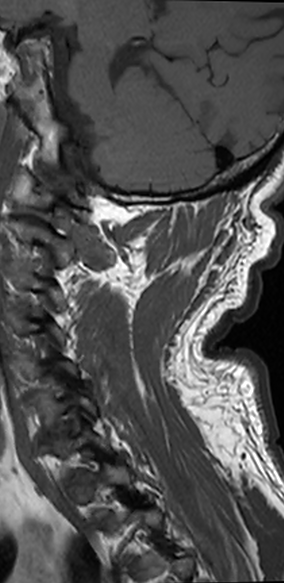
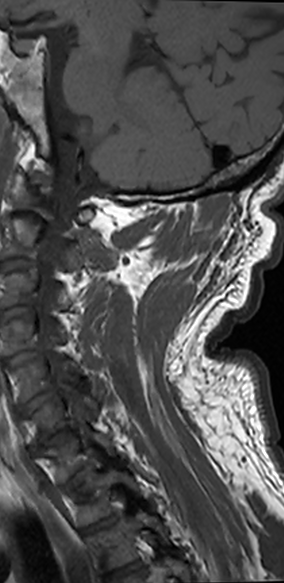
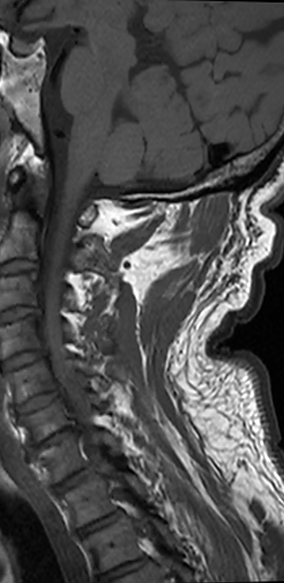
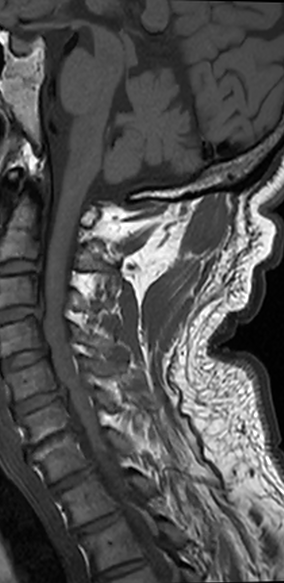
Images 1 to 4: sagittal T1-weighted MRI.
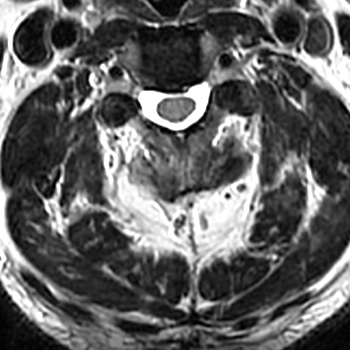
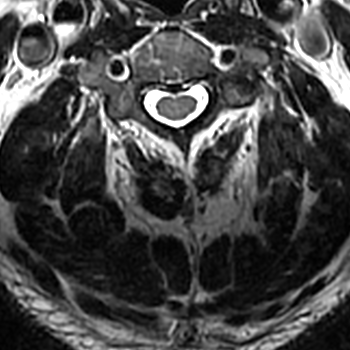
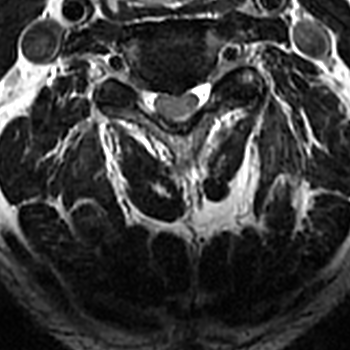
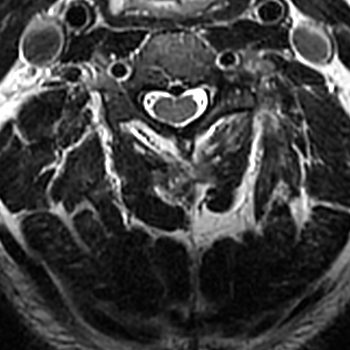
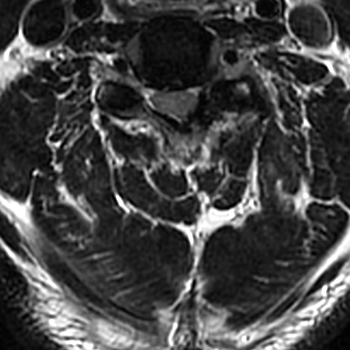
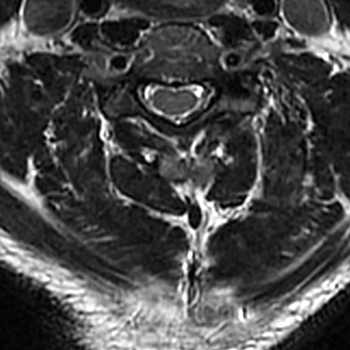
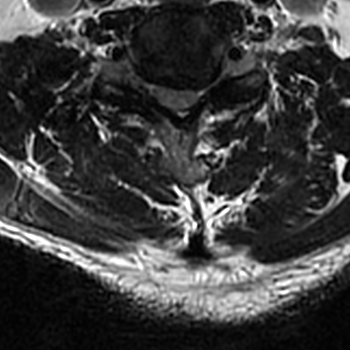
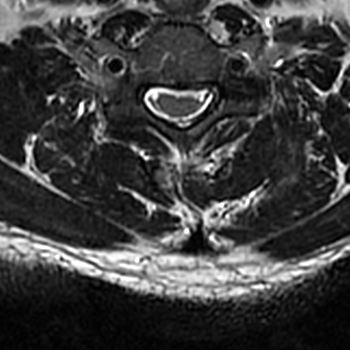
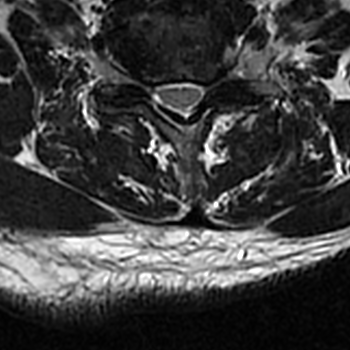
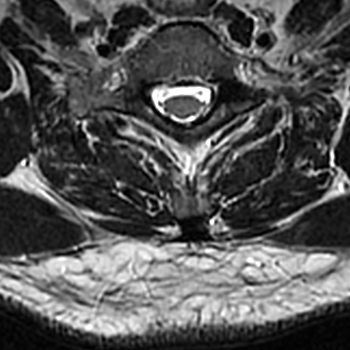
Images 5 to 14: transverse T2 MRI.
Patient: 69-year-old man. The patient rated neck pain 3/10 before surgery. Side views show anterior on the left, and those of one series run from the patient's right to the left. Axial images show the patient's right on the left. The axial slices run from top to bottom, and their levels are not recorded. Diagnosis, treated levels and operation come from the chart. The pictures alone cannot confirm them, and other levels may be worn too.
Diagnosis: symptomatic cervical spondylosis. The treated levels are C3/C4, C4/C5, C5/C6 and C6/C7.